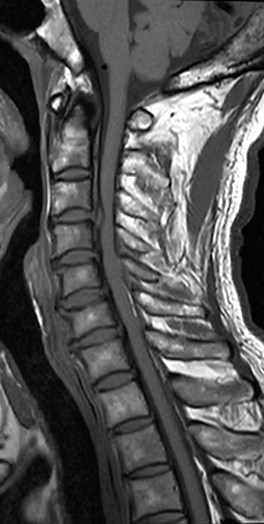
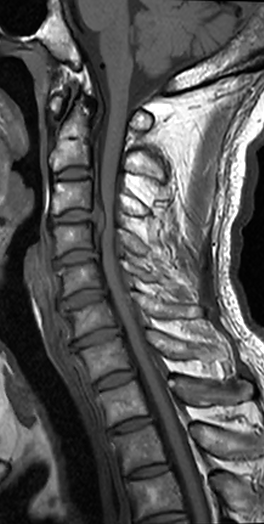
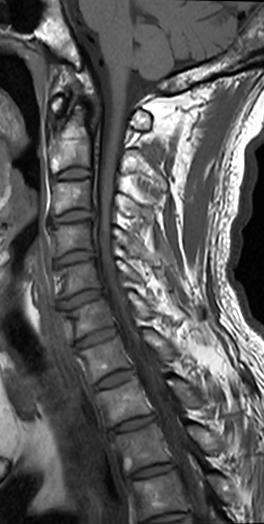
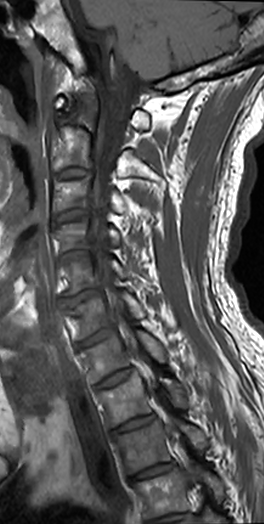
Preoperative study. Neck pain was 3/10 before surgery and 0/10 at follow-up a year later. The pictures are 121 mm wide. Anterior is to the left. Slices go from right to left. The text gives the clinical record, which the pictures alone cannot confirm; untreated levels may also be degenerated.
Cervical spine, sagittal T1-weighted MRI. The clinical diagnosis was spondylosis of the cervical spine. The levels chosen for surgery are C3/C4 and C4/C5.